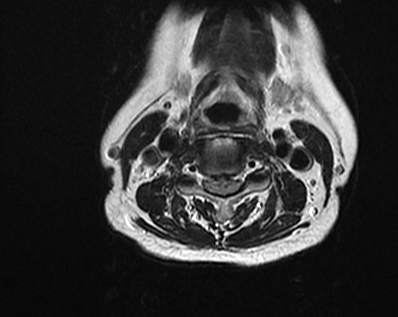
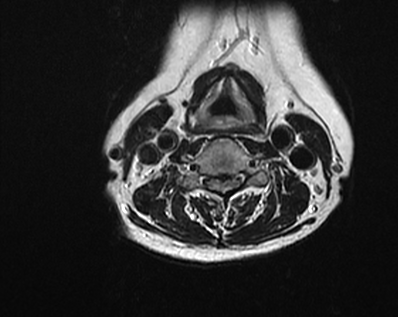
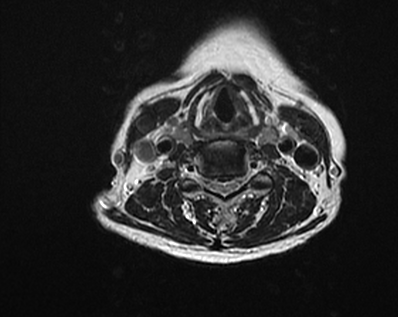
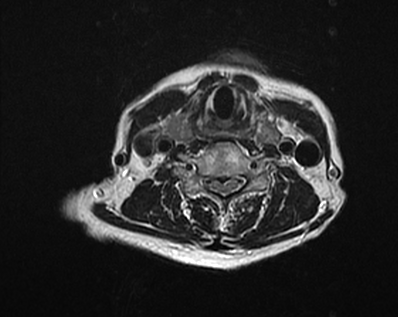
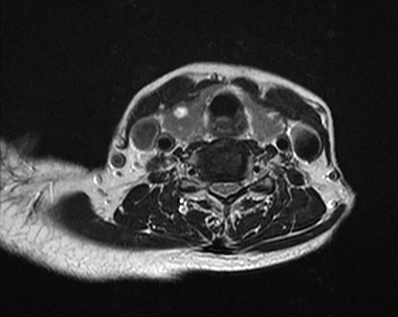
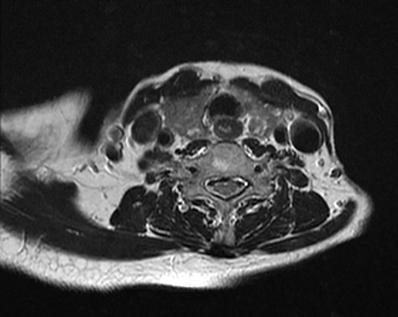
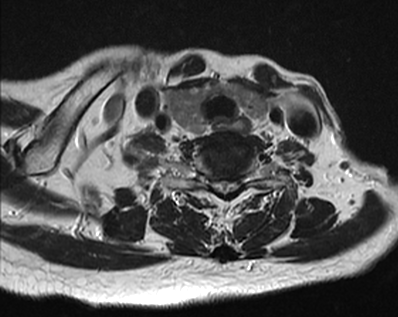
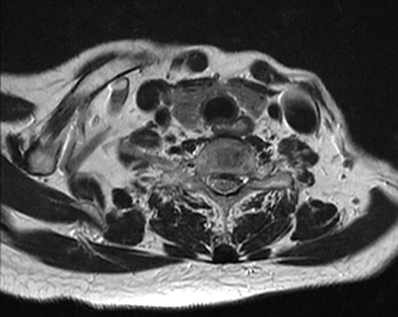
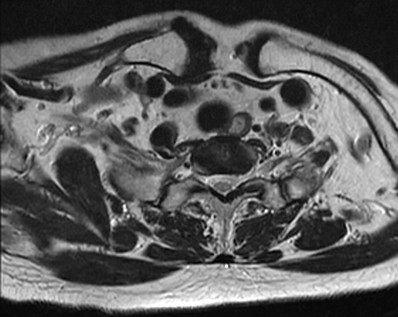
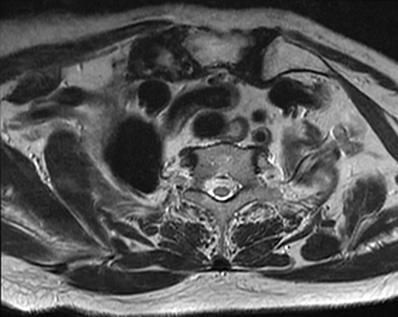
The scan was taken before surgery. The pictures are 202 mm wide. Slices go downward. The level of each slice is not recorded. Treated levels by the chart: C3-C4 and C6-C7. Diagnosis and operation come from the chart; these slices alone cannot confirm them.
{"study": "T2-weighted MRI in the axial plane", "clinical_diagnosis": "spondylosis of the cervical spine", "operation": "anterior discectomy and fusion"}